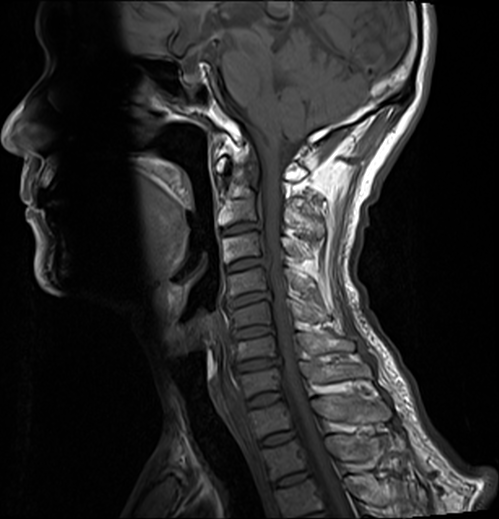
Image 1: sagittal T1-weighted MRI.
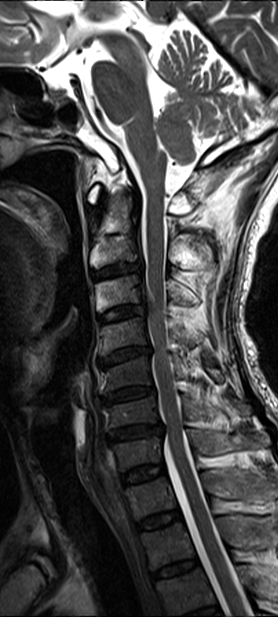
Image 2: T2-weighted MRI in the sagittal plane.
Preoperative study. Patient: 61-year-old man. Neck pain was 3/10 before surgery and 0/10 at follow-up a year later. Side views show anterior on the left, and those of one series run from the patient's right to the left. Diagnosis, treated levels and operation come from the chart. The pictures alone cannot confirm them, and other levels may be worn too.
The patient has symptomatic cervical spondylosis. Surgery treated C3-4 and C4-5. Surgery was anterior cervical discectomy and fusion (ACDF) at C3-4 and C4-5.